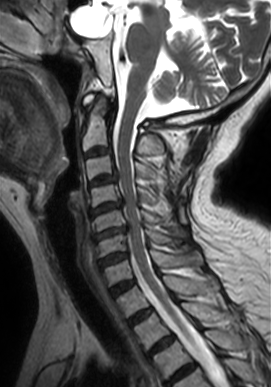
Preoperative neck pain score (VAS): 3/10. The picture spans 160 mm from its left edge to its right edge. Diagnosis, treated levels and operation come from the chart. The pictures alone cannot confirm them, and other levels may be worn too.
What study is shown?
This is a sagittal T2-weighted MRI of the neck.
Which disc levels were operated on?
C4-5 and C5-6.
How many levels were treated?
Two levels.
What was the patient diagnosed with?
Cervical spondylosis with both myelopathy and radiculopathy.
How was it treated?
Surgery was ACDF at C4-5 and C5-6.